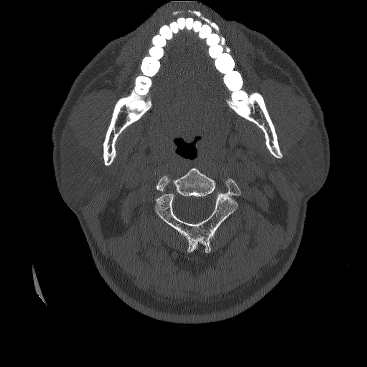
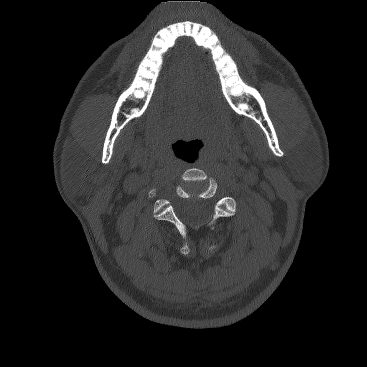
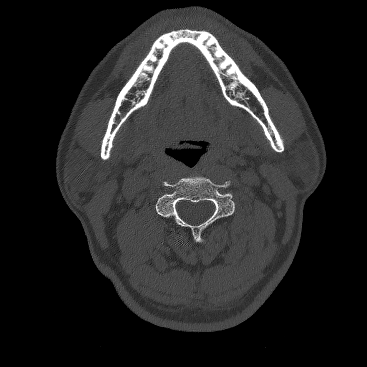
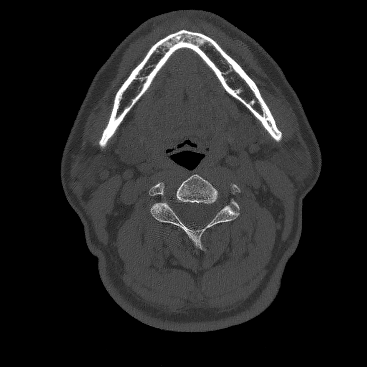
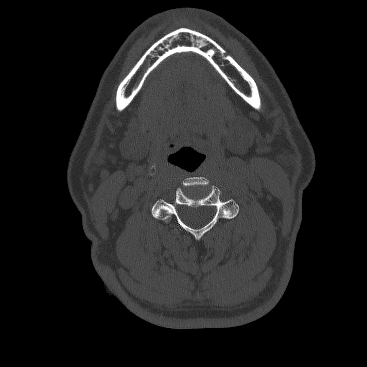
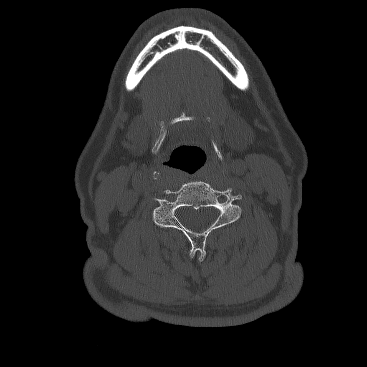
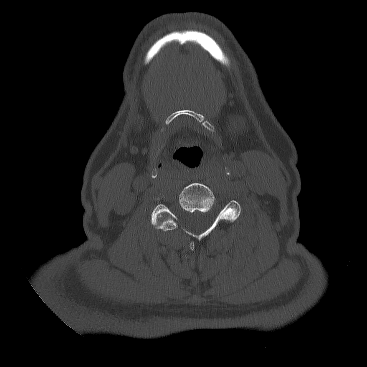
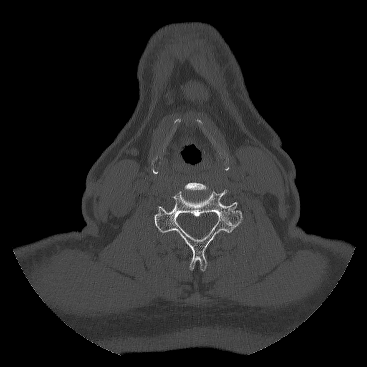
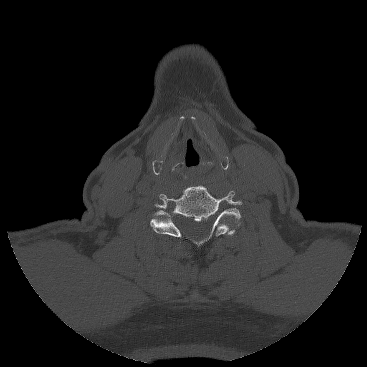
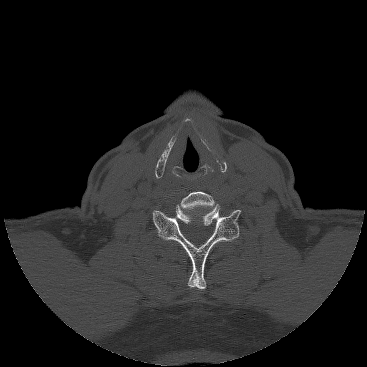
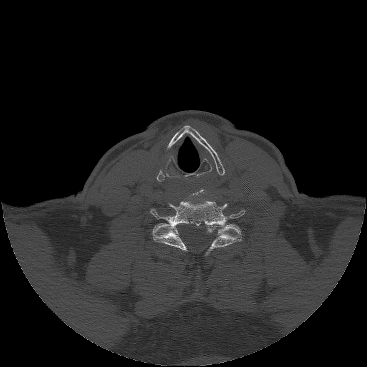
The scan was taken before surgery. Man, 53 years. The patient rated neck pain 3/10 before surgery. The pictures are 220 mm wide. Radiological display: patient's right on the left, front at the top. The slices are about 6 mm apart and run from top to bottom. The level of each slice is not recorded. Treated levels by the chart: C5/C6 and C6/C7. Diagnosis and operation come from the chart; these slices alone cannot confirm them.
This is a transverse CT of the neck. Diagnosis: cervical spondylosis. Surgery was anterior cervical discectomy and fusion.